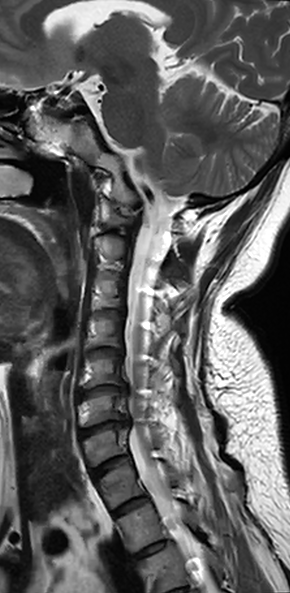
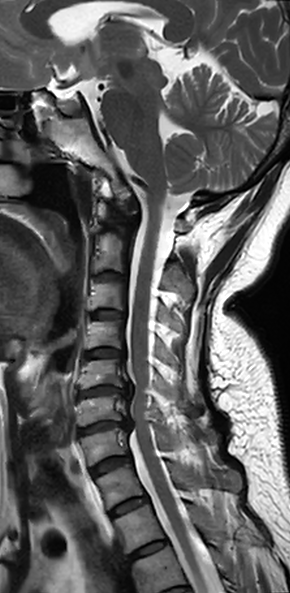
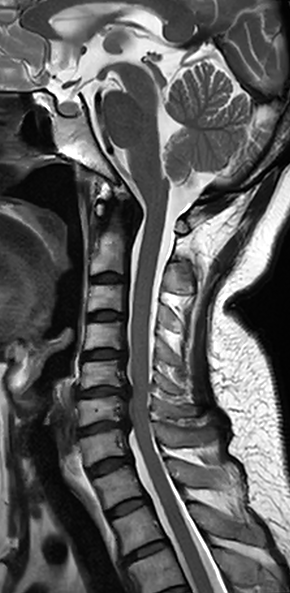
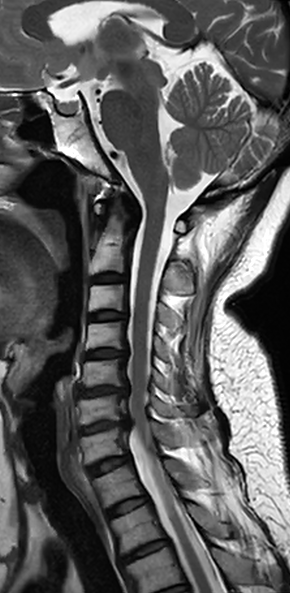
Images 1 to 4: sagittal T2-weighted MRI.
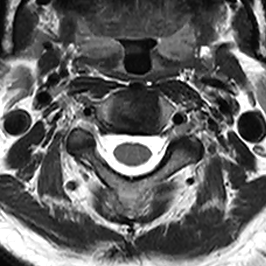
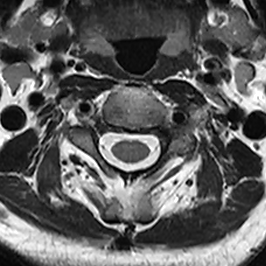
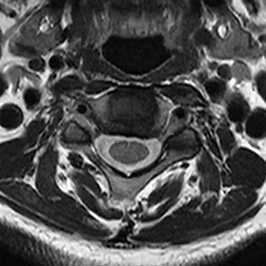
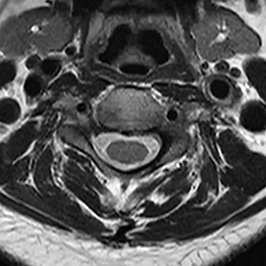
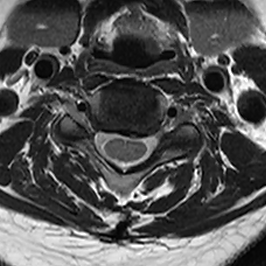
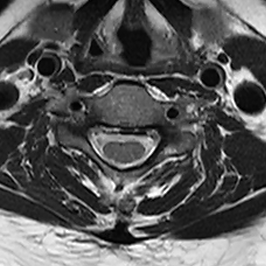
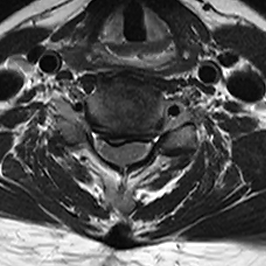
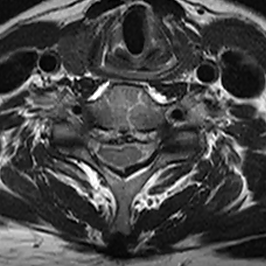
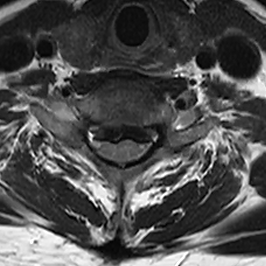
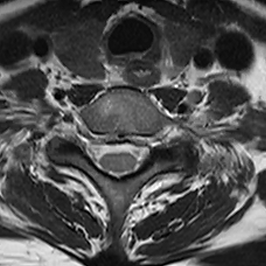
Images 5 to 14: axial T2-weighted MRI.
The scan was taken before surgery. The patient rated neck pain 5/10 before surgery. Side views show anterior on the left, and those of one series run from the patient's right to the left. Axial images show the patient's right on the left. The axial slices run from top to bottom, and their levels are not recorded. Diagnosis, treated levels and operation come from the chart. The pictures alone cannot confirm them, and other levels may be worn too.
Clinical diagnosis: cervical spondylosis. The treated levels are C5/C6 and C6/C7. Surgery was anterior cervical discectomy and fusion at C5/C6 and C6/C7.